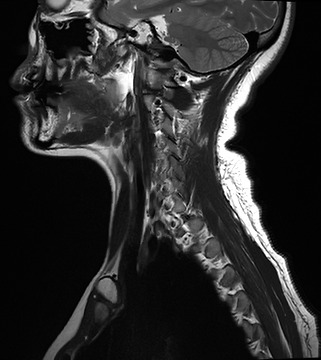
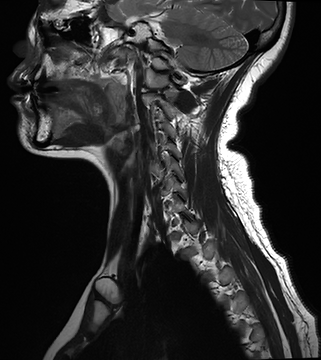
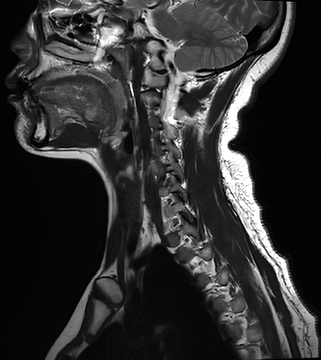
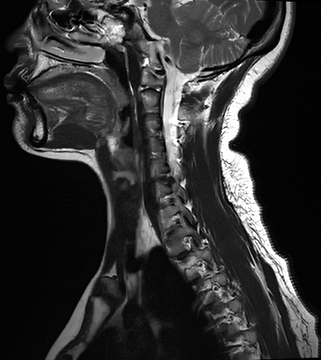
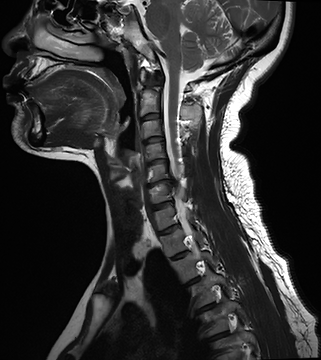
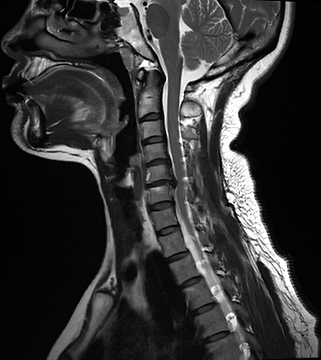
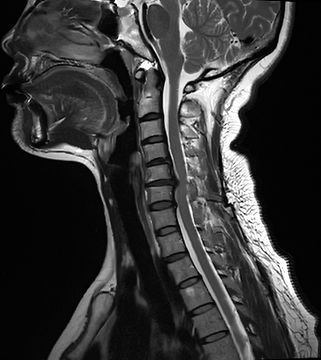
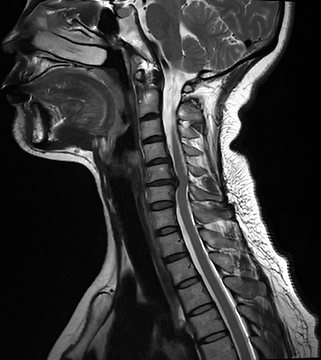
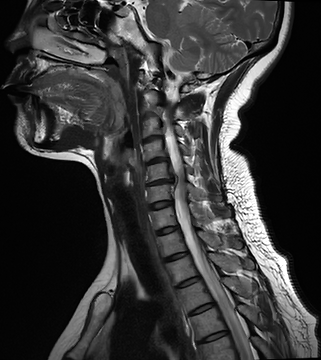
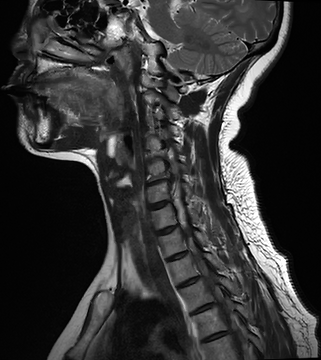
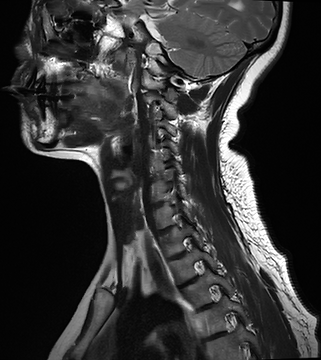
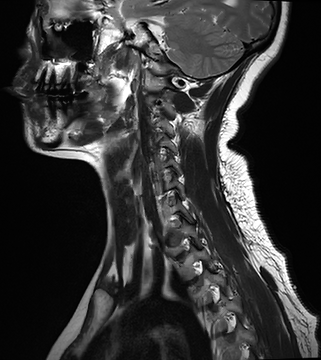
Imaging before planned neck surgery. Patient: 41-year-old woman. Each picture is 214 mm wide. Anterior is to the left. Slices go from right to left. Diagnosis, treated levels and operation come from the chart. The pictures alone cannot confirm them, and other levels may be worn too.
{"study": "sagittal T2 MRI", "clinical_diagnosis": "symptomatic cervical spondylosis", "levels": ["C5-6"], "operation": "anterior discectomy and fusion"}